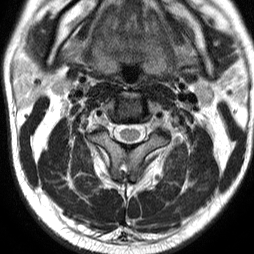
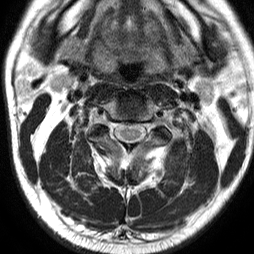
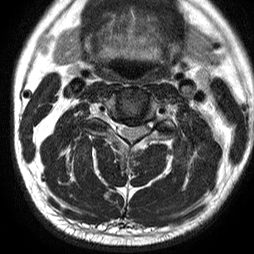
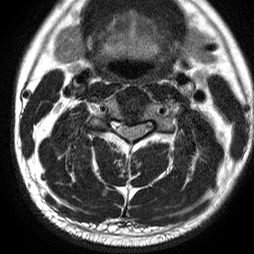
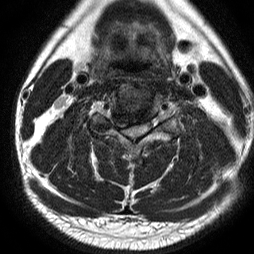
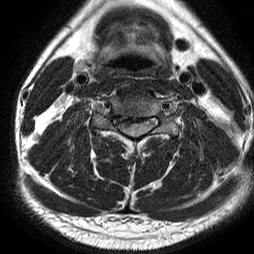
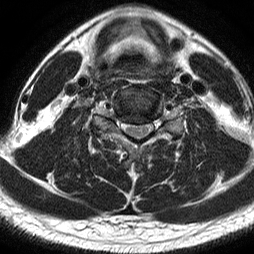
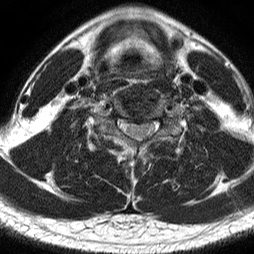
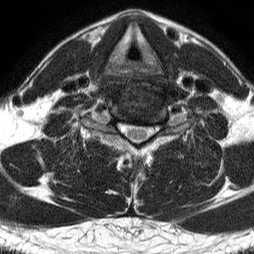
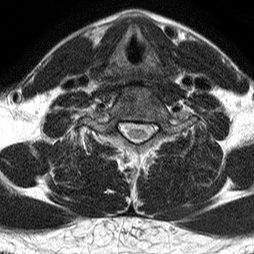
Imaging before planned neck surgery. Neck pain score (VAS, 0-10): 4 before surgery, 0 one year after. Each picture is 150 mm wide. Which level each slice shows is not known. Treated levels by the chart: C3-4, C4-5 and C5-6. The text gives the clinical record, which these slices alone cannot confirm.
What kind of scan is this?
This is an axial T2-weighted MRI of the neck.
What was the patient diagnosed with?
Cervical spondylosis.
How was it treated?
Treatment: combined ACDF and ACCF.